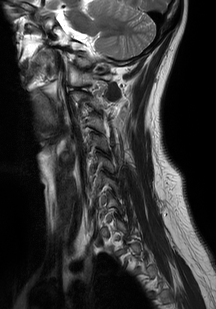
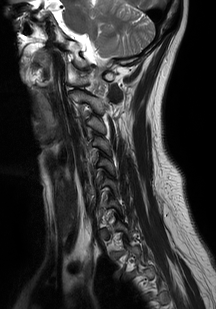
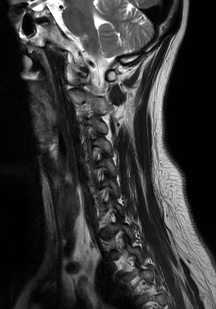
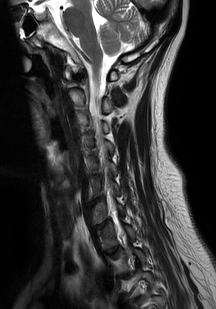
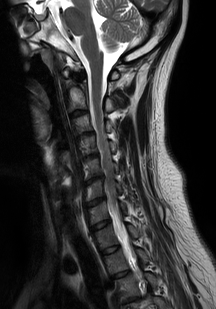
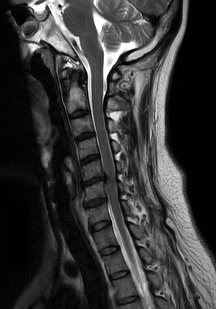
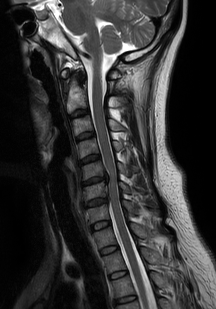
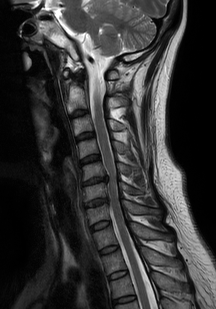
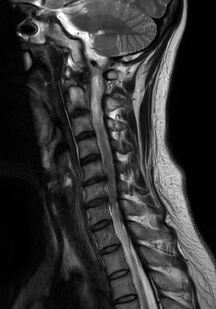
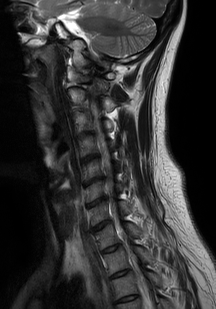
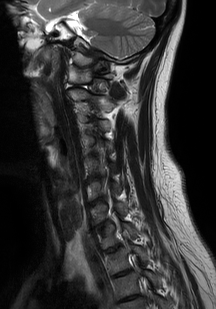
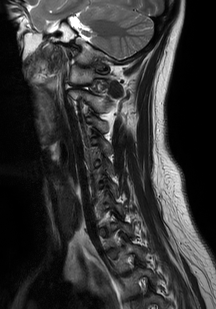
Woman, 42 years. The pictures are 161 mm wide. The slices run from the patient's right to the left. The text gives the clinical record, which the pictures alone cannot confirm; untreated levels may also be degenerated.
- Sagittal T2 MRI of the cervical spine.
- Clinical diagnosis: cervical spondylosis with both myelopathy and radiculopathy.
- The treated levels are C5-C6 and C6-C7.
- Treatment: anterior cervical discectomy and fusion (ACDF), C5-C6 and C6-C7.